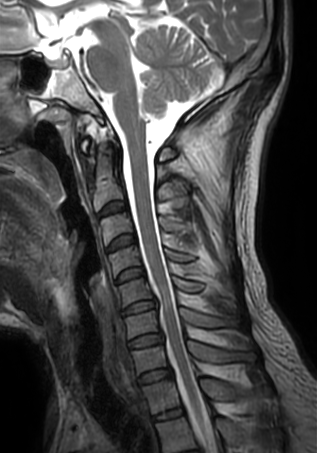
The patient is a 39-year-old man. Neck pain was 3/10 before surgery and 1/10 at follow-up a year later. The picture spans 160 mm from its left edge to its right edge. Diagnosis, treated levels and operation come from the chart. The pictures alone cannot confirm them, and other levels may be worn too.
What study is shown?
Cervical spine, sagittal T2 MRI.
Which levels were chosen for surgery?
C5/C6.
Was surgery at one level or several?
One level.
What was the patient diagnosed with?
Cervical spondylosis.
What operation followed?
Treatment: anterior cervical discectomy and fusion, C5/C6.